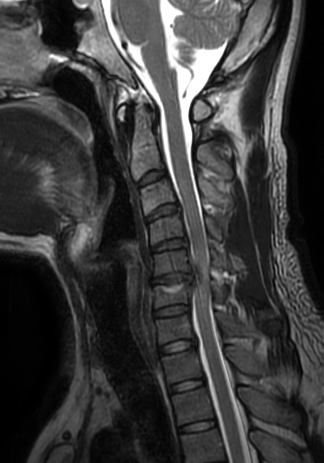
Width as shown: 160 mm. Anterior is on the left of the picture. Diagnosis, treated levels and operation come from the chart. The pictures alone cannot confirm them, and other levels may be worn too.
Cervical spine, T2-weighted MRI in the sagittal plane. The clinical diagnosis was cervical spondylotic myeloradiculopathy. The level chosen for surgery is C5-6. Surgery was anterior discectomy and fusion at C5-6.